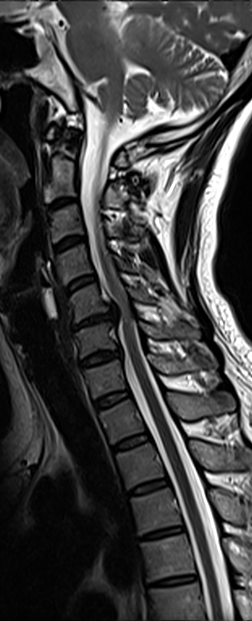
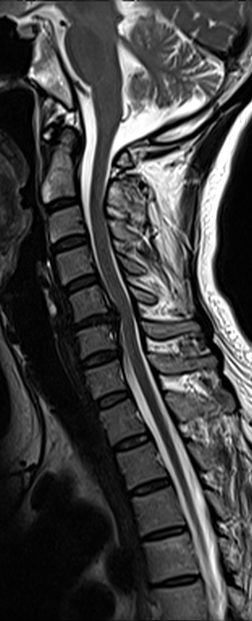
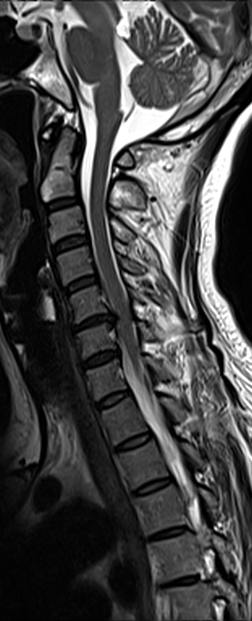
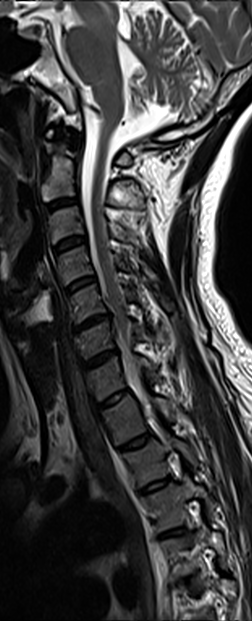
Images 1 to 4: T2-weighted MRI in the sagittal plane.
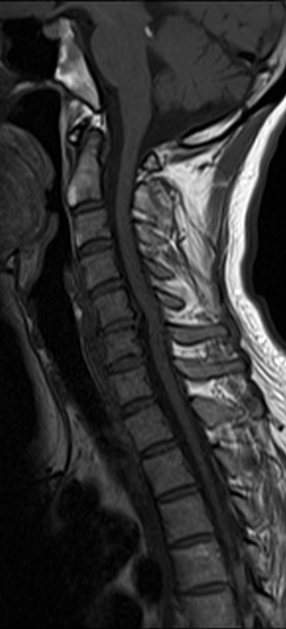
Image 5: sagittal T1 MRI.
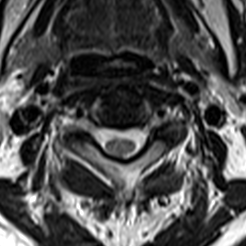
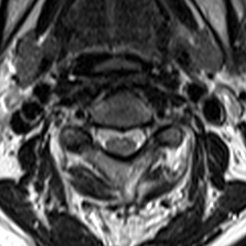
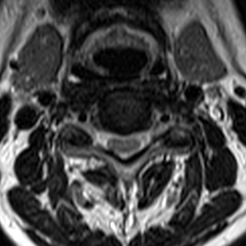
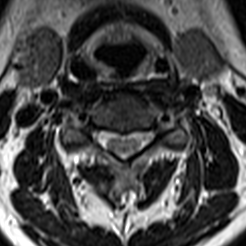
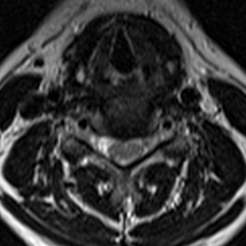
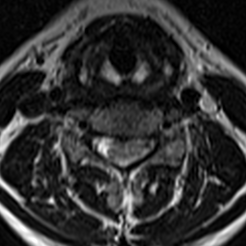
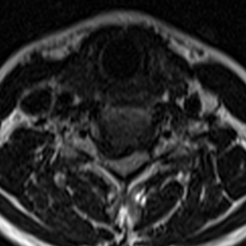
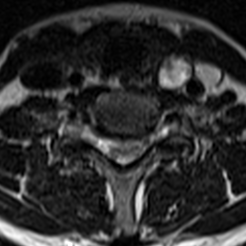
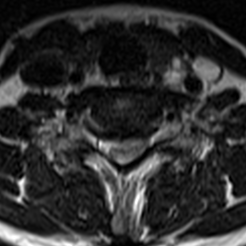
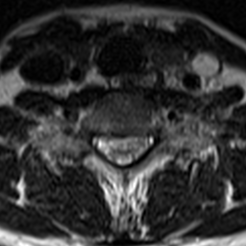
Images 6 to 15: axial T2-weighted MRI.
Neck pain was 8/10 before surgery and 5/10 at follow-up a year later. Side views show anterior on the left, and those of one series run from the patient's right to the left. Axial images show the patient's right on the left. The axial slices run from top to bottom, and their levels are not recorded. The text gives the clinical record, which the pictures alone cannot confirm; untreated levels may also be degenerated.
- Diagnosis: cervical spondylosis.
- Surgery treated C5-6.
- The patient went on to ACDF at C5-6.